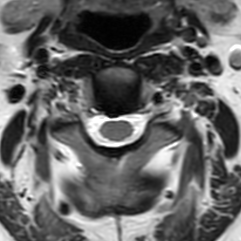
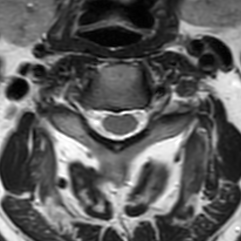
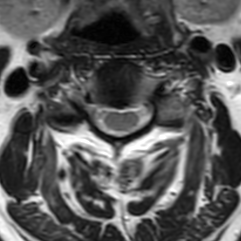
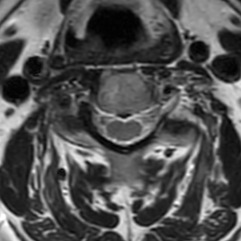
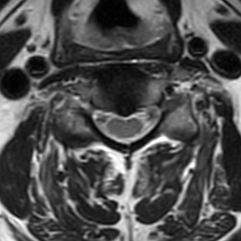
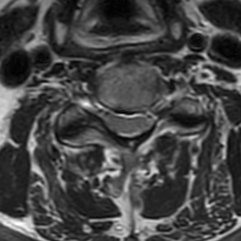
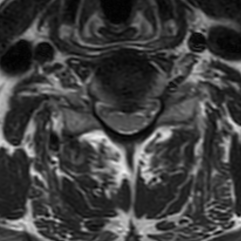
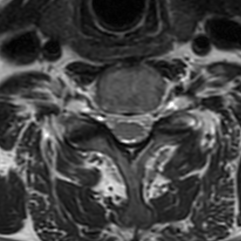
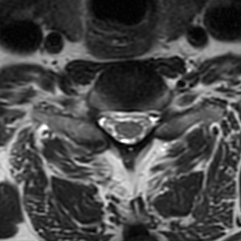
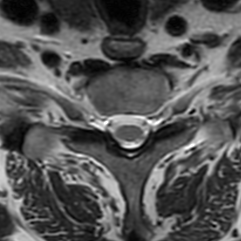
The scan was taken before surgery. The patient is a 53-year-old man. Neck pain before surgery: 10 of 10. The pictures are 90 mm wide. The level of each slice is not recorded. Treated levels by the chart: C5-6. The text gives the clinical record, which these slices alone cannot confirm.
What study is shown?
Cervical spine, axial T2-weighted MRI.
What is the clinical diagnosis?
Cervical spondylosis.
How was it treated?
Treatment: anterior cervical discectomy and fusion.